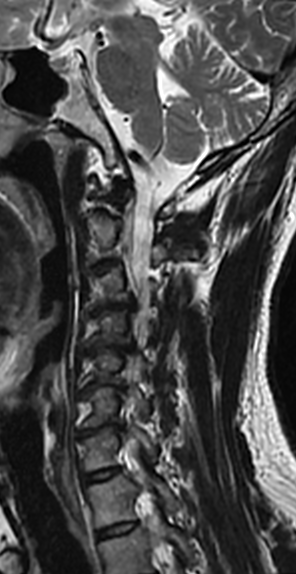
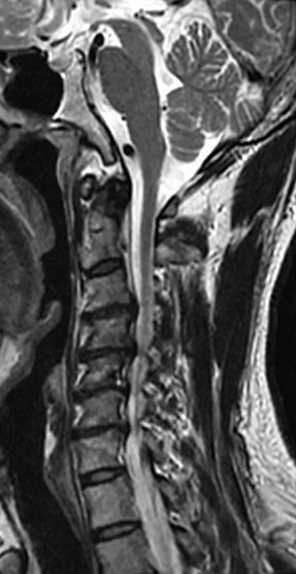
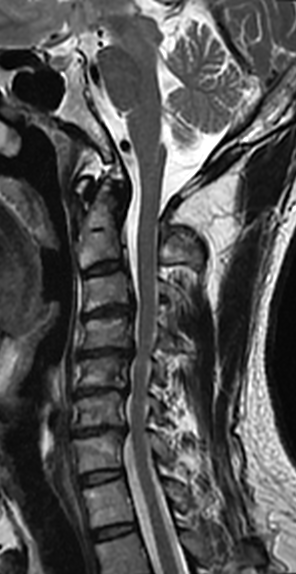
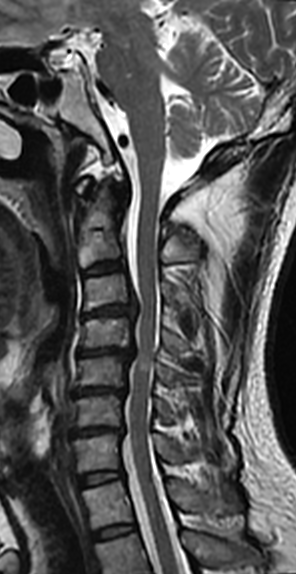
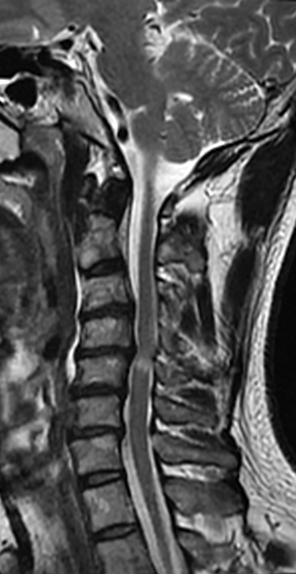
Images 1 to 5: sagittal T2 MRI.
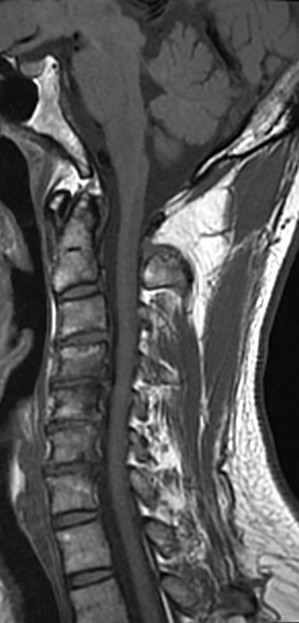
Image 6: sagittal T1 MRI.
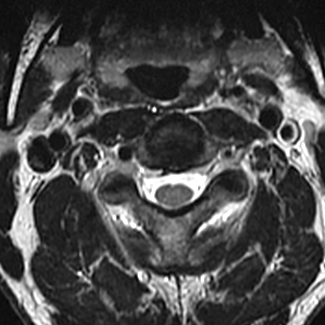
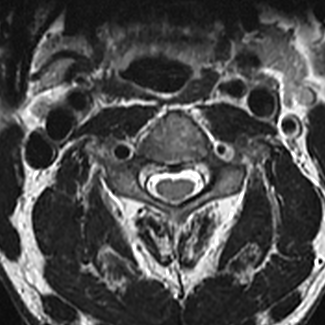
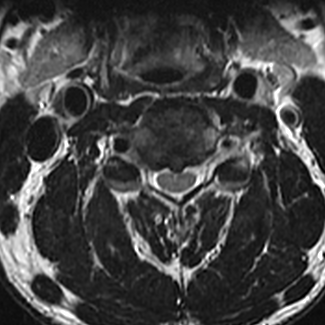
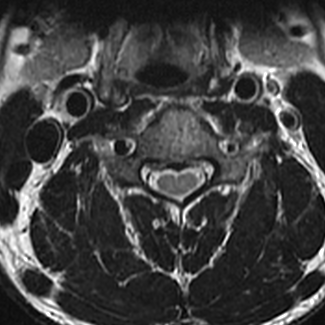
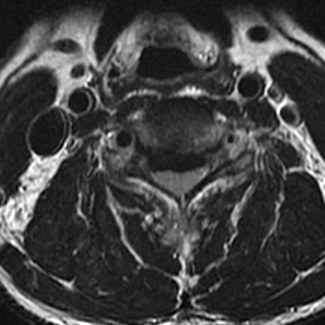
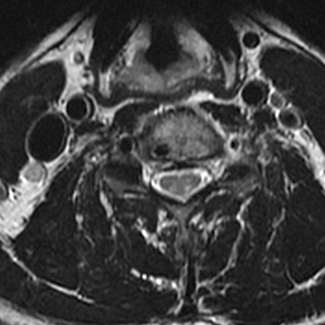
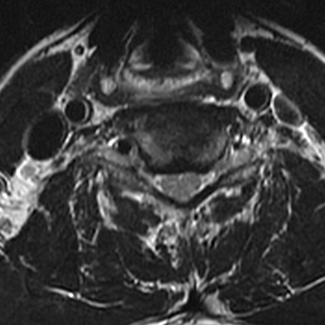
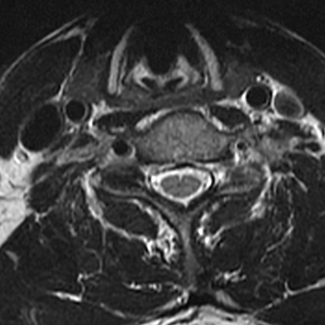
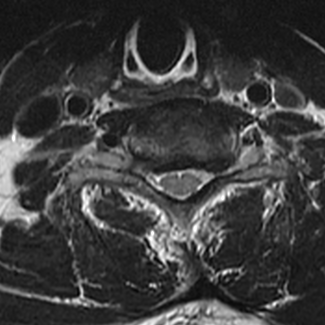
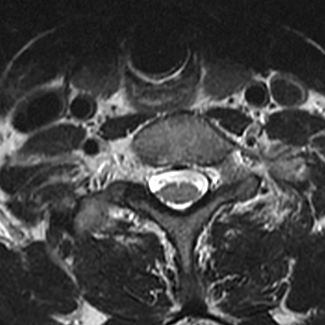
Images 7 to 16: transverse T2 MRI.
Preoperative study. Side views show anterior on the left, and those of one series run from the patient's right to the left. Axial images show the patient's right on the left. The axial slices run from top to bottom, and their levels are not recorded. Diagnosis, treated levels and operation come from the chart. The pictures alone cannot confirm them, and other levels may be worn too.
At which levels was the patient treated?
C4-5.
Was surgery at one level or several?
One level.
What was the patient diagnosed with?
Symptomatic cervical spondylosis.
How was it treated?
The patient went on to anterior cervical discectomy and fusion (ACDF) at C4-5.